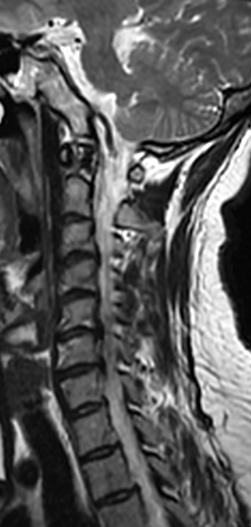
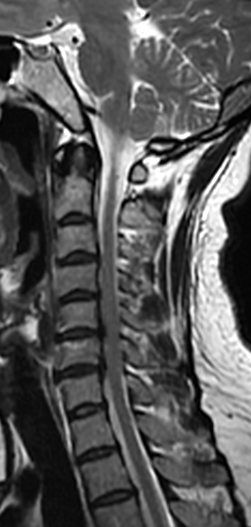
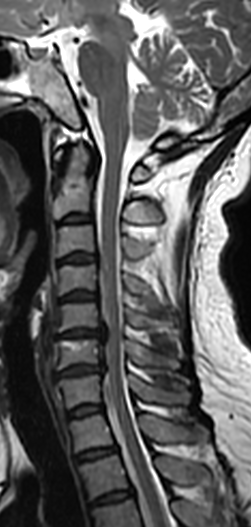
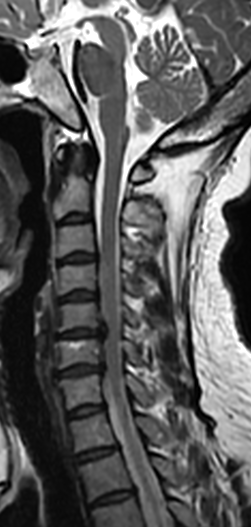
Images 1 to 4: sagittal T2 MRI.
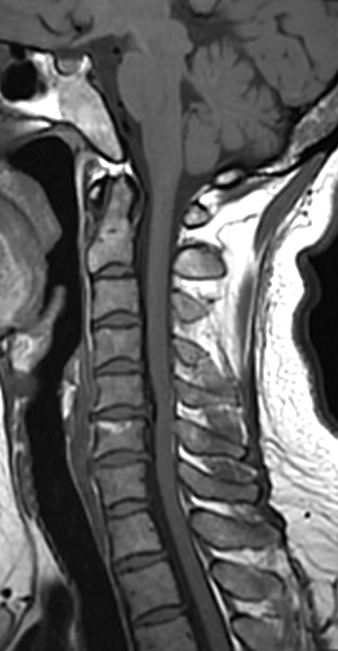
Image 5: sagittal T1 MRI.
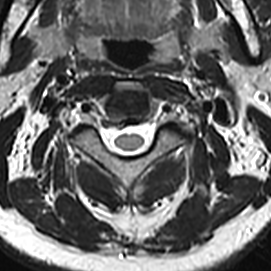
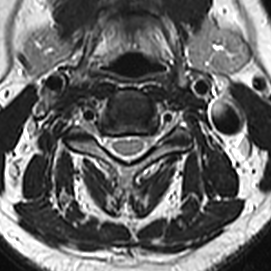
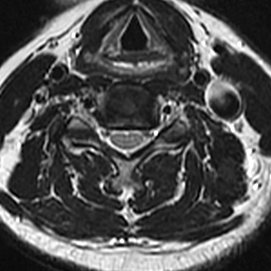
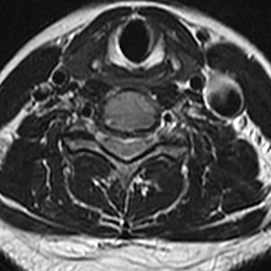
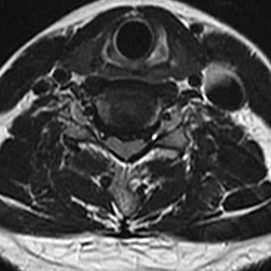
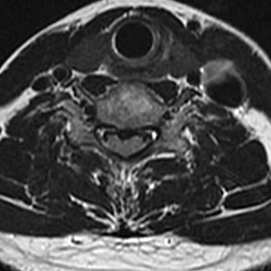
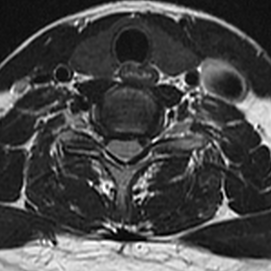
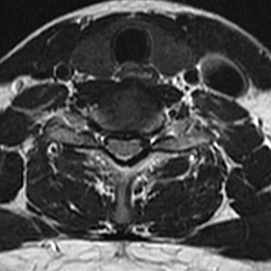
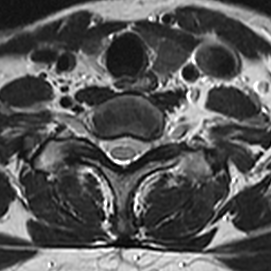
Images 6 to 14: T2-weighted MRI in the axial plane.
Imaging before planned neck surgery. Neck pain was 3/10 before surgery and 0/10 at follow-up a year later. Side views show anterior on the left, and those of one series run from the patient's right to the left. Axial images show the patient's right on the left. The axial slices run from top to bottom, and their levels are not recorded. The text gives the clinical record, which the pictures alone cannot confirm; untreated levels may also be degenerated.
- Clinical diagnosis: symptomatic cervical spondylosis.
- Two disc levels were treated: C5-6 and C6-7.
- Treatment: ACDF, C5-6 and C6-7.